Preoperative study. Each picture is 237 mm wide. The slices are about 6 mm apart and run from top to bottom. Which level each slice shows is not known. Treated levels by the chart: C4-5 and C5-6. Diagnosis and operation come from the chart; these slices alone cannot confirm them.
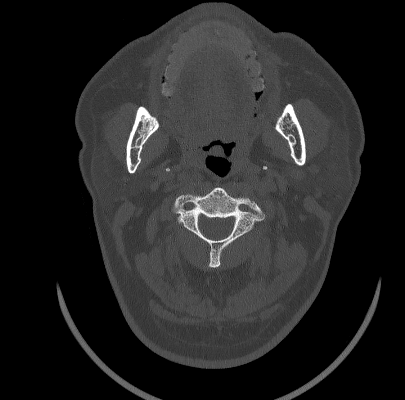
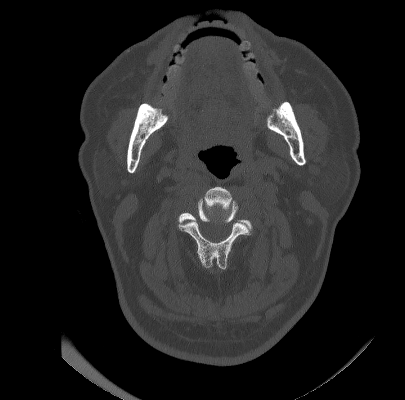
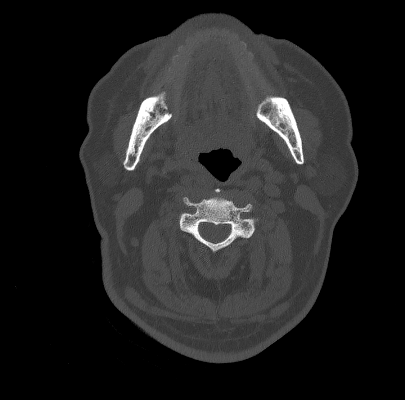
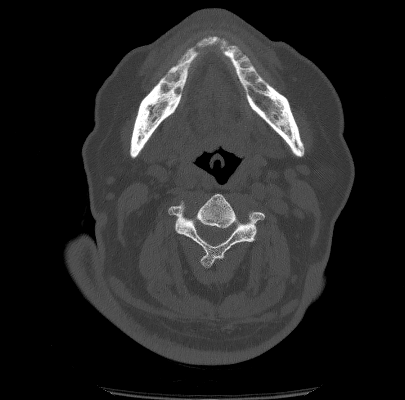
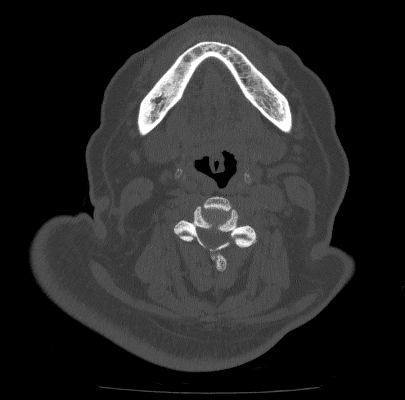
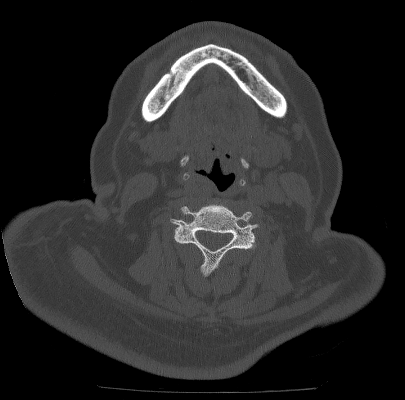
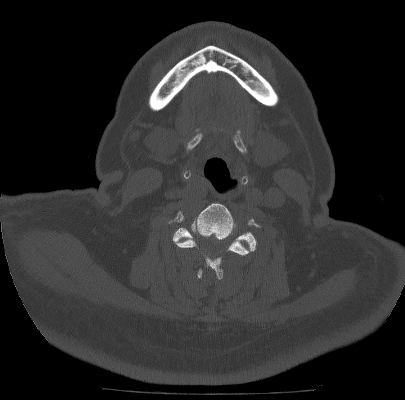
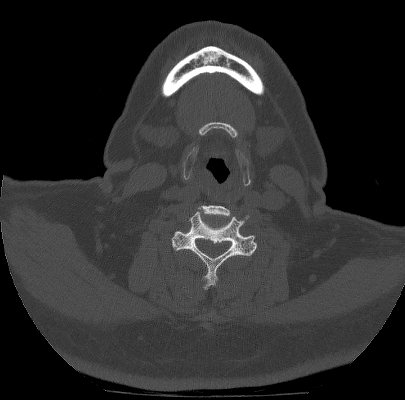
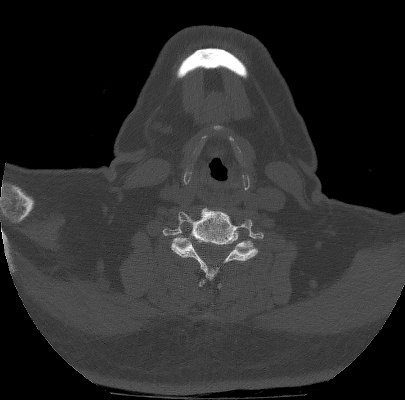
Cervical spine, axial CT in a bone window. Clinical diagnosis: symptomatic cervical spondylosis. Surgery was ACCF.